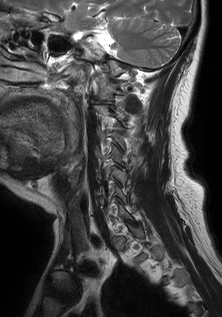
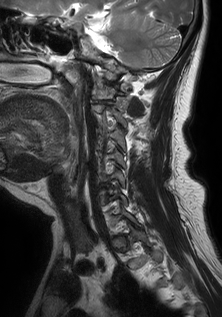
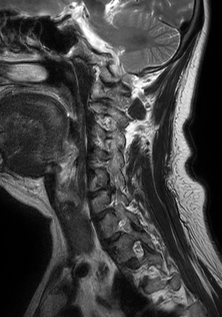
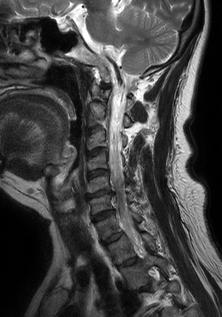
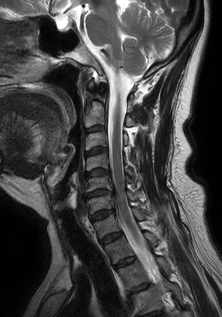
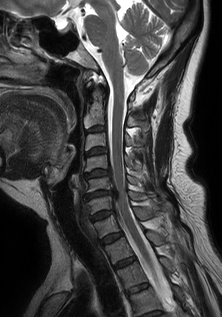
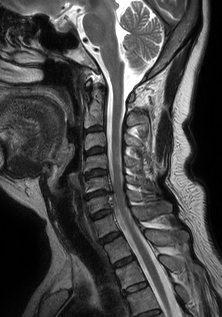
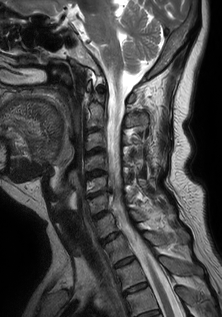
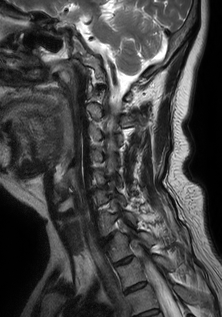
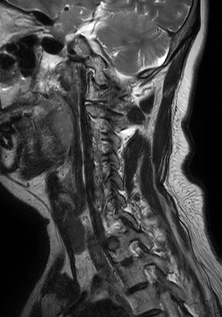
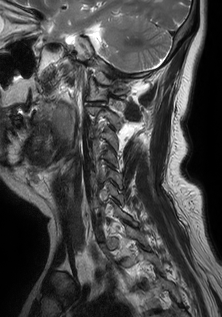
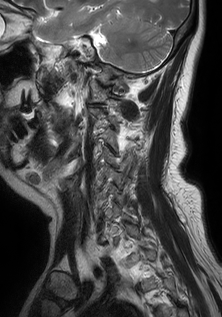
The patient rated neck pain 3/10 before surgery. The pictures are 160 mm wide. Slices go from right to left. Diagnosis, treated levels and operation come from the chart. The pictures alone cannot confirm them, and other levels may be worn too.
- Cervical spine, sagittal T2 MRI.
- The clinical diagnosis was symptomatic cervical spondylosis.
- The treated level is C5/C6.